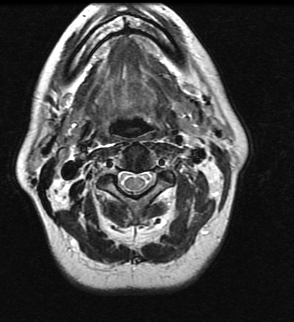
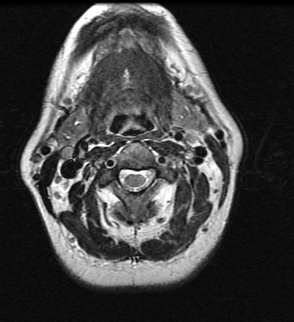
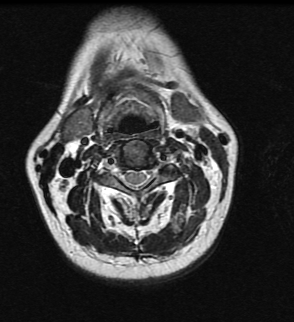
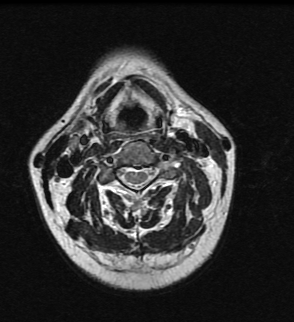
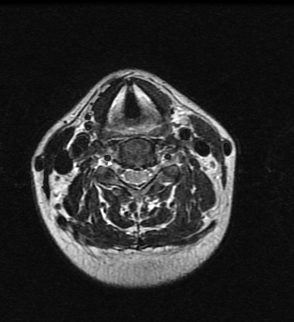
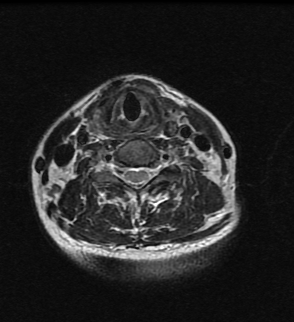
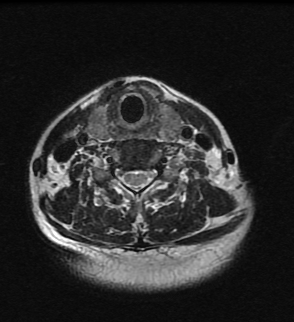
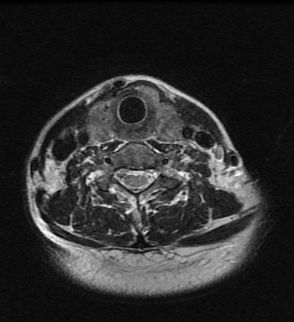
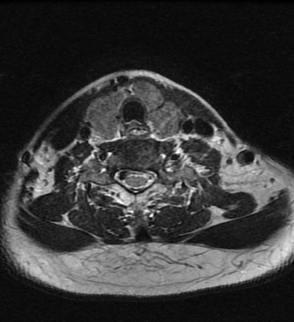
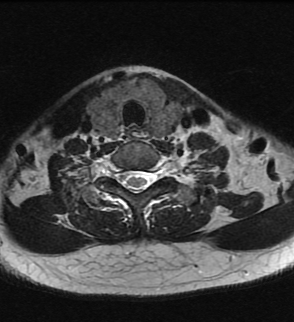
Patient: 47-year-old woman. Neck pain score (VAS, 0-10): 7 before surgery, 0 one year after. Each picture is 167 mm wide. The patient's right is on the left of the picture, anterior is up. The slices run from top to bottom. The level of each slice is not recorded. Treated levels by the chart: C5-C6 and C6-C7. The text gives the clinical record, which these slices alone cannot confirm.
This is a T2-weighted MRI in the axial plane of the neck. The patient has symptomatic cervical spondylosis.